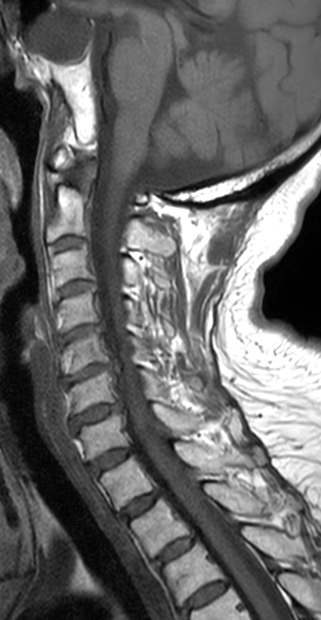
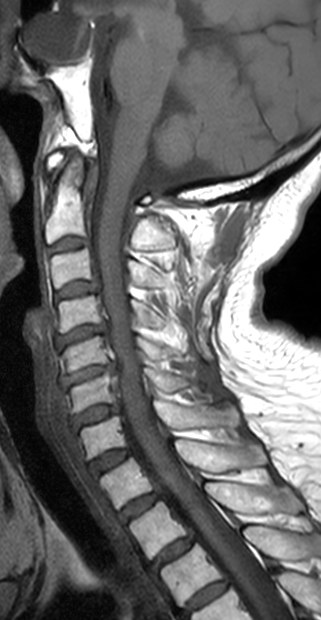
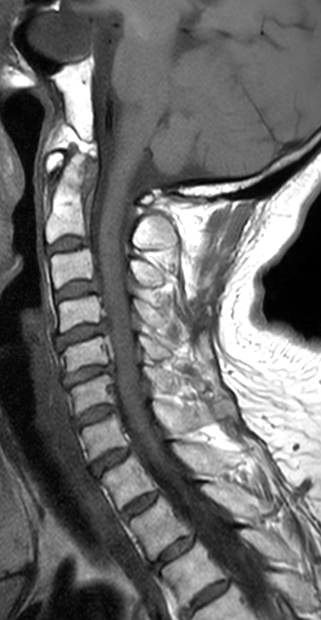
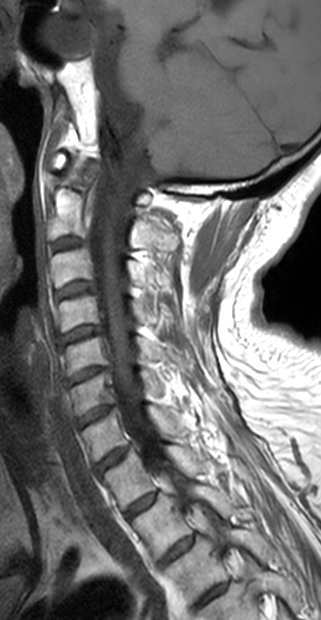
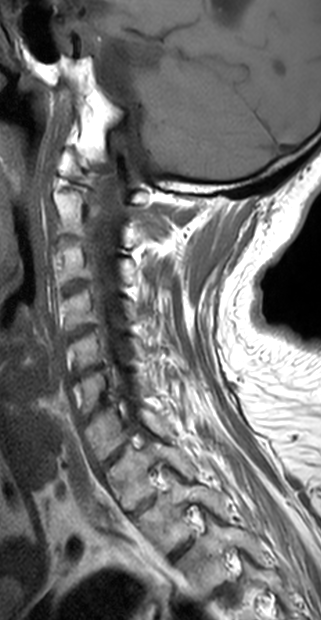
Images 1 to 5: sagittal T1 MRI.
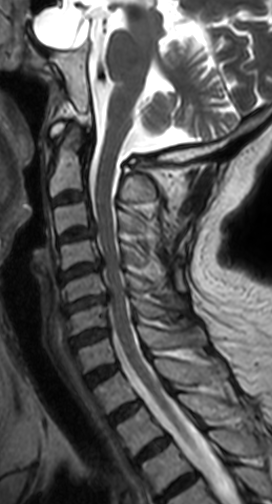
Image 6: T2-weighted MRI in the sagittal plane.
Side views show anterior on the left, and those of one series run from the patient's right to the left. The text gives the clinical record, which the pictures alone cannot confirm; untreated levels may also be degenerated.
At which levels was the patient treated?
C4-5 and C5-6.
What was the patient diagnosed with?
Cervical spondylotic myeloradiculopathy.
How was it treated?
Treatment: anterior cervical discectomy and fusion (ACDF), C4-5 and C5-6.